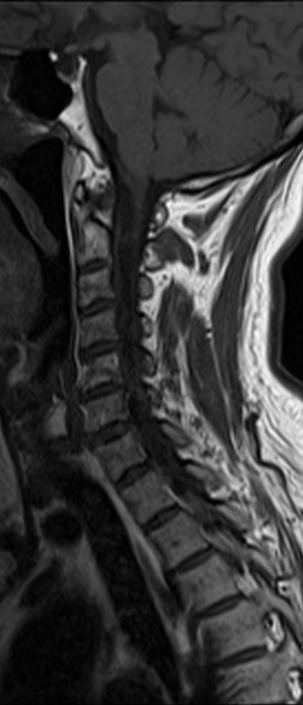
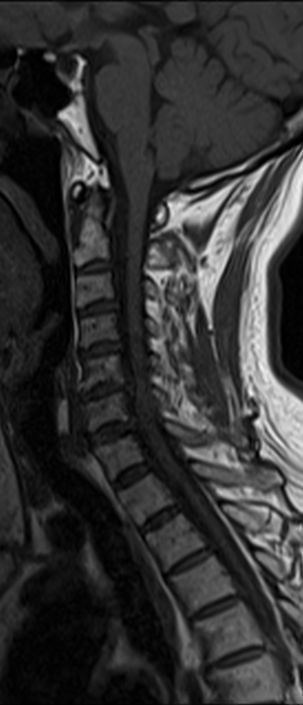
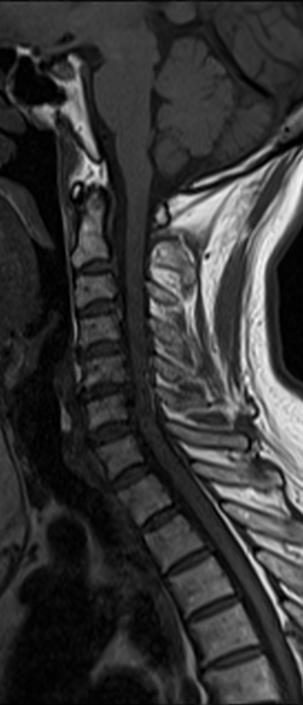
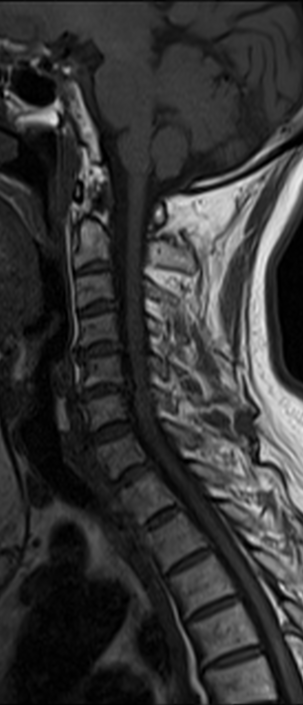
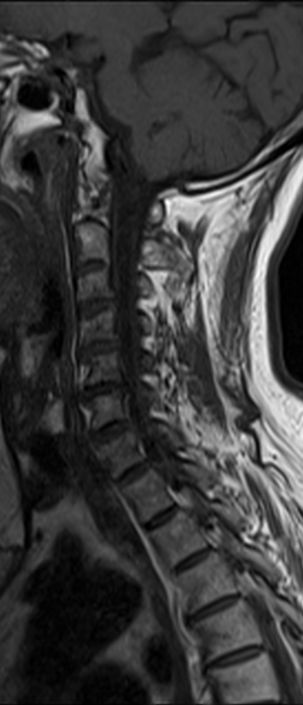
Images 1 to 5: sagittal T1-weighted MRI.
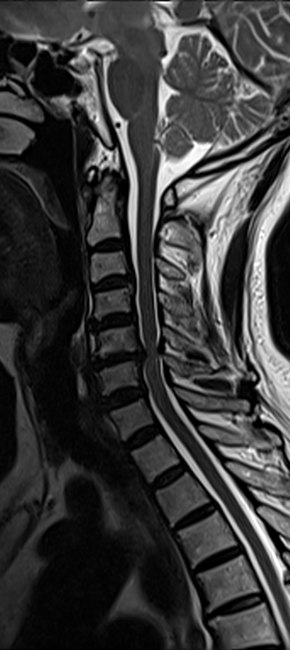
Image 6: sagittal T2-weighted MRI.
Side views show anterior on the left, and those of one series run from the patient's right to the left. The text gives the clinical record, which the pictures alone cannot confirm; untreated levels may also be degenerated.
Diagnosis: symptomatic cervical spondylosis. The level chosen for surgery is C5/C6. Treatment: anterior cervical discectomy and fusion (ACDF), C5/C6.